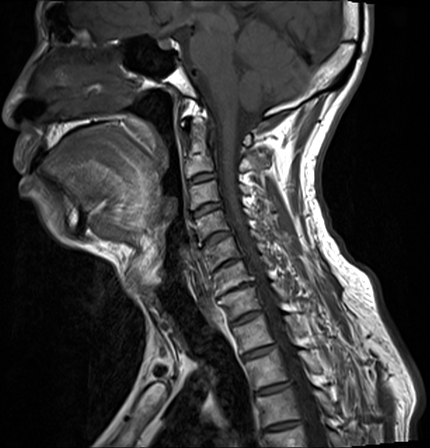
Image 1: T1-weighted MRI in the sagittal plane.
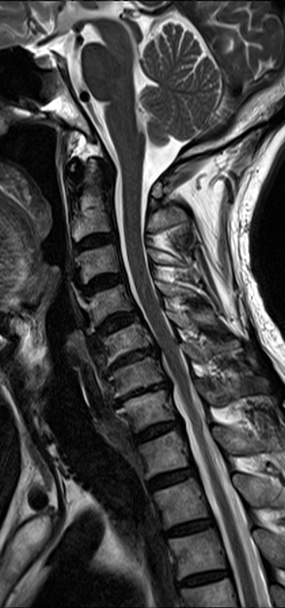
Image 2: T2-weighted MRI in the sagittal plane.
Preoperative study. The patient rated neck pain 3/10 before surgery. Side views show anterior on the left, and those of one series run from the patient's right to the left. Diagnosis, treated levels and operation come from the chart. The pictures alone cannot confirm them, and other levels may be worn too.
Diagnosis: spondylosis of the cervical spine. Two disc levels were treated: C4-5 and C5-6.